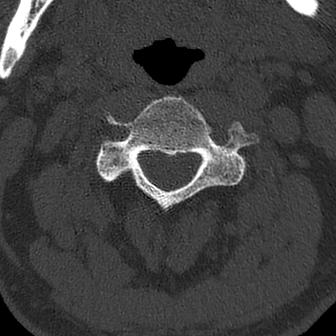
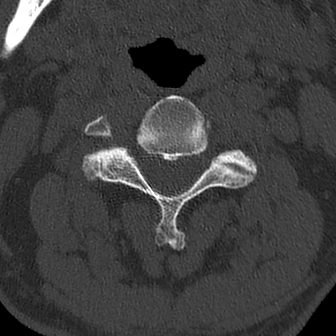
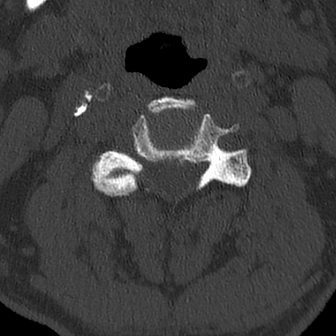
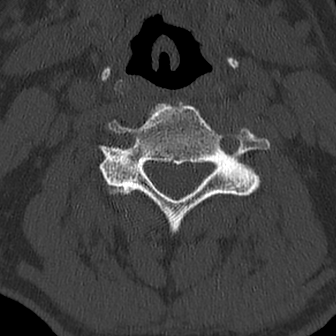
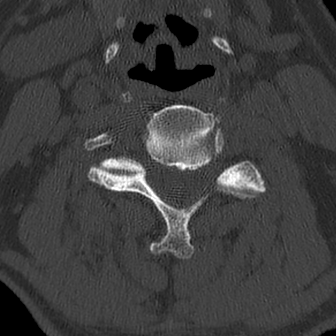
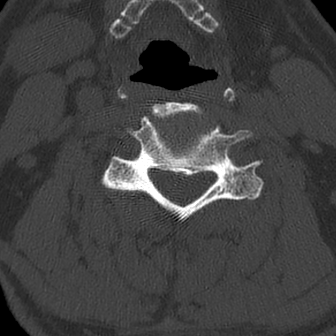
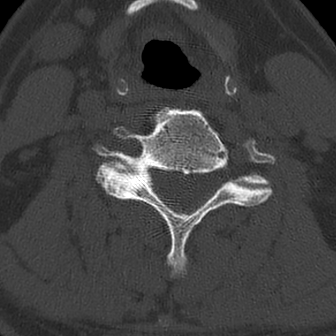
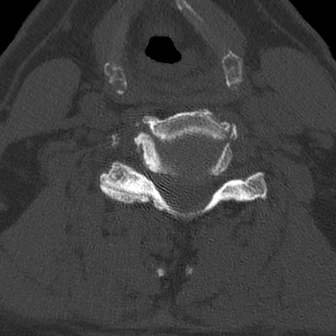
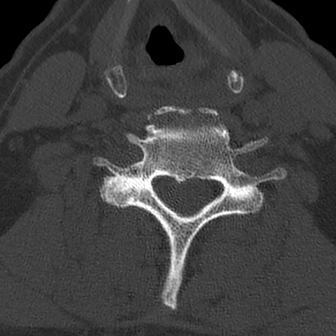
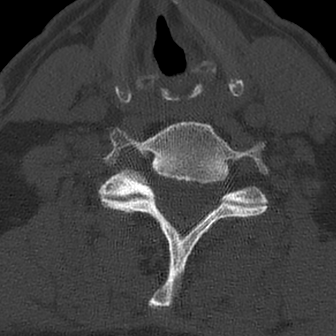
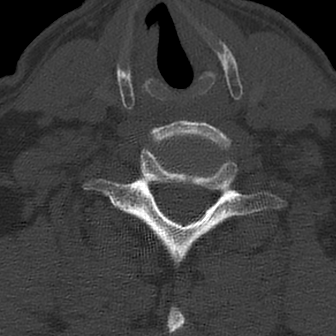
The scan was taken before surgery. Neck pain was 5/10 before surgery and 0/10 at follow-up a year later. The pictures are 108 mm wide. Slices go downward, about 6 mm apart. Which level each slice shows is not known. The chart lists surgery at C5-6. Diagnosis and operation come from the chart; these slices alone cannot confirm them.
- Cervical spine, axial CT.
- The clinical diagnosis was spondylosis of the cervical spine.
- Treatment: ACDF.